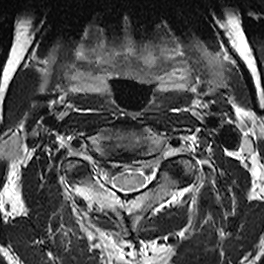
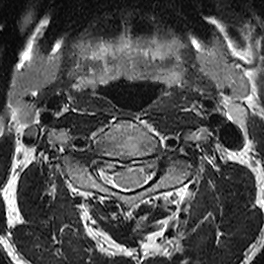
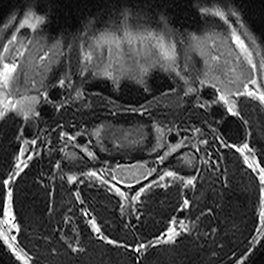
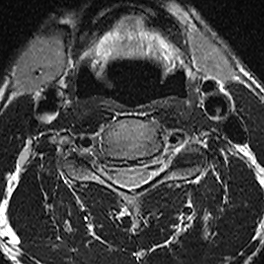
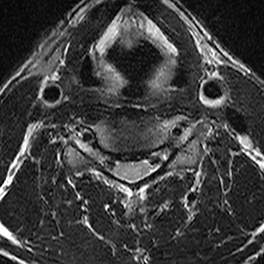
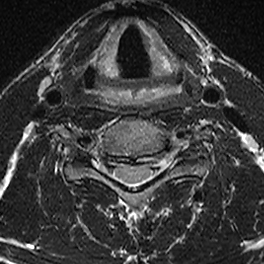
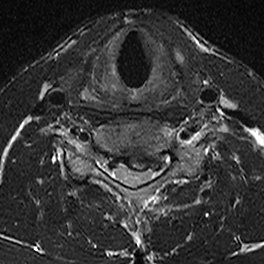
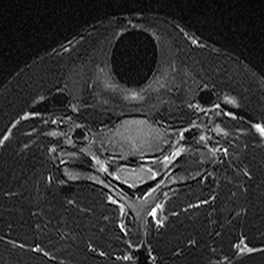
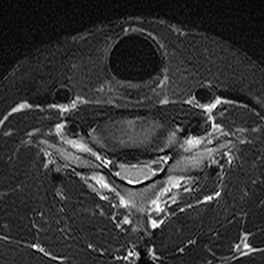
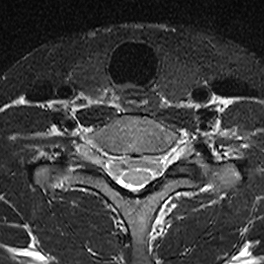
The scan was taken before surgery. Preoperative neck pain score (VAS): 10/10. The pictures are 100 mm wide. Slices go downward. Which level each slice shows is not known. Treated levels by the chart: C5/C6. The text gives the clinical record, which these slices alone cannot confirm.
Study: T2-weighted MRI in the axial plane of the cervical spine.
Diagnosis: symptomatic cervical spondylosis. Treatment: anterior cervical discectomy and fusion (ACDF).